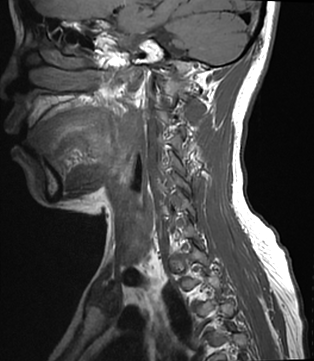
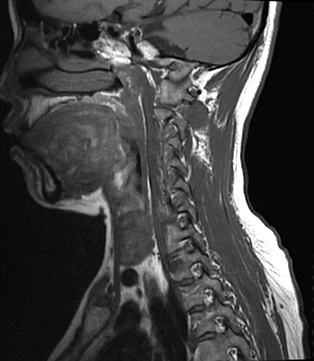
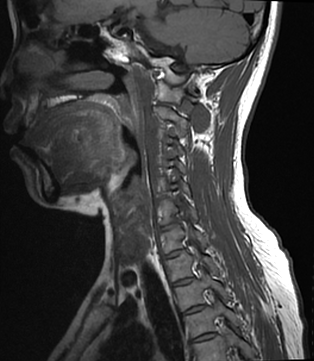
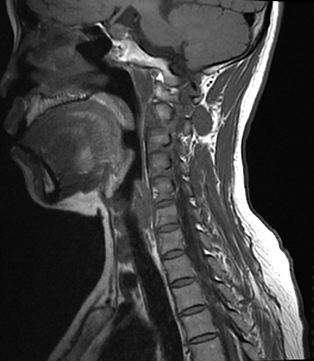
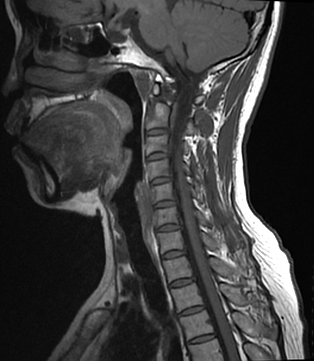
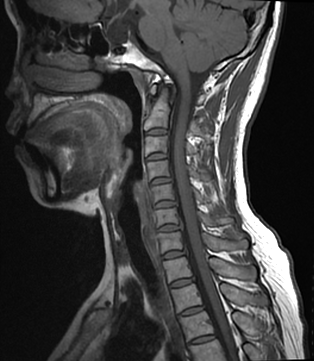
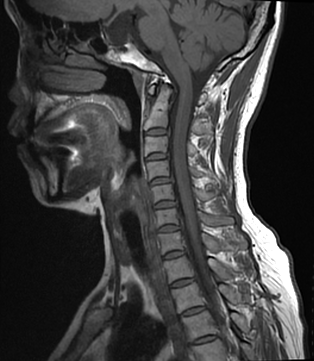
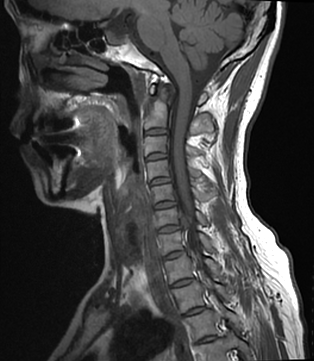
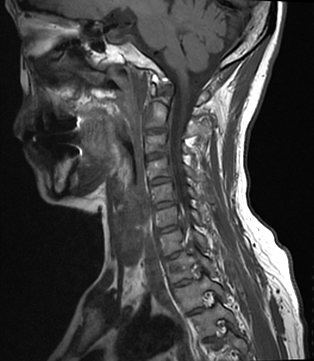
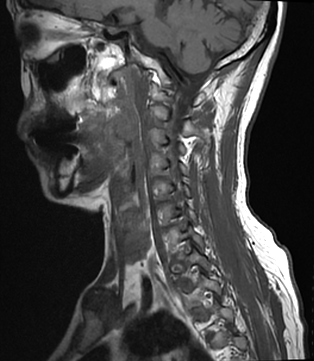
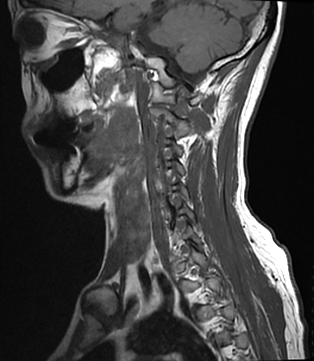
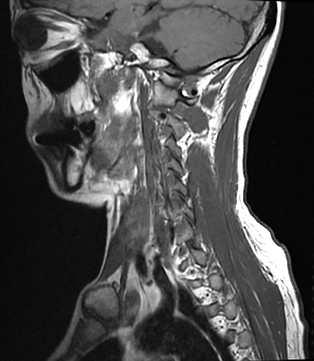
Images 1 to 12: sagittal T1-weighted MRI.
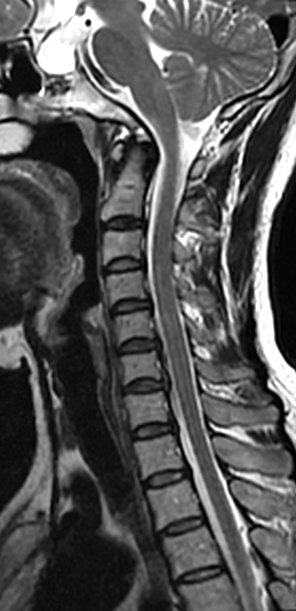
Image 13: sagittal T2 MRI.
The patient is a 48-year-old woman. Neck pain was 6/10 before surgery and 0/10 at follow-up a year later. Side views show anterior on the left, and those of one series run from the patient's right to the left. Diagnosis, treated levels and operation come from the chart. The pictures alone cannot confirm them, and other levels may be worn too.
{"study": "cervical spine", "clinical_diagnosis": "spondylosis of the cervical spine", "levels": ["C5-6", "C6-7"], "operation": "anterior cervical discectomy and fusion (ACDF)"}